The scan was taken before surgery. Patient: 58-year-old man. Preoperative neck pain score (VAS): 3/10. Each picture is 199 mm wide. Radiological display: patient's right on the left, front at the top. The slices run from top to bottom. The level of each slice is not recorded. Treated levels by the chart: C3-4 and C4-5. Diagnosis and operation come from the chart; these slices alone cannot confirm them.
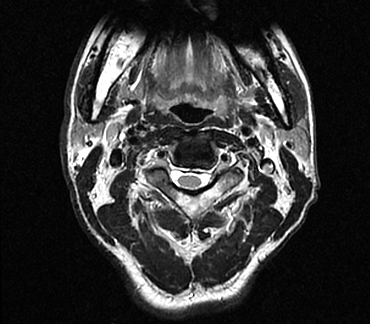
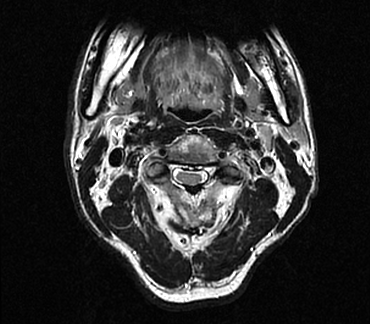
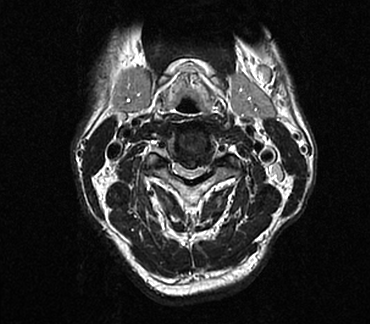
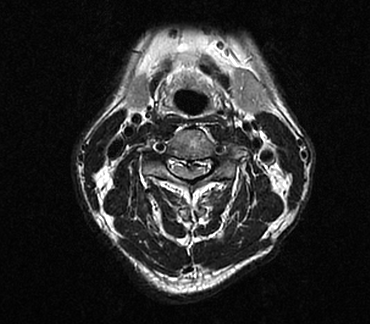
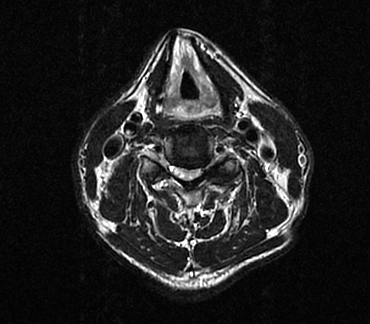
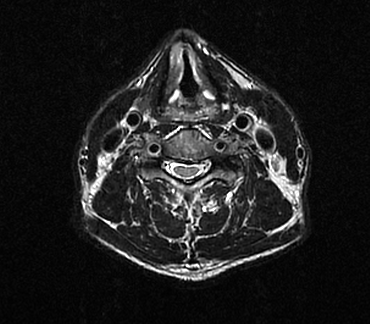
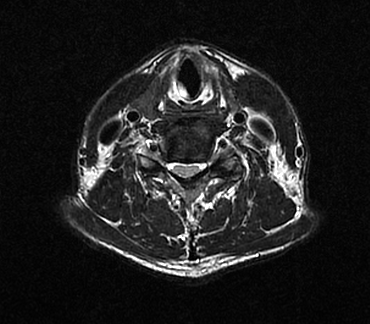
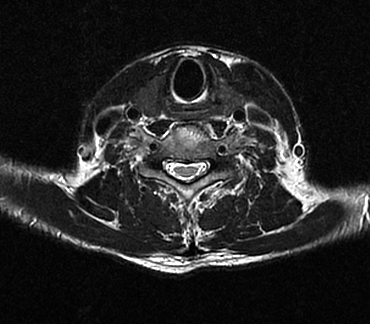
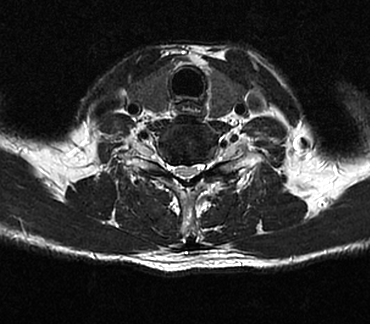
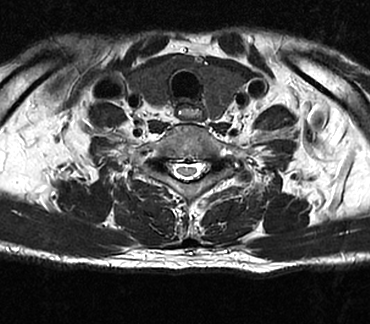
Study: Cervical spine, transverse T2 MRI.
Diagnosis: cervical spondylosis.